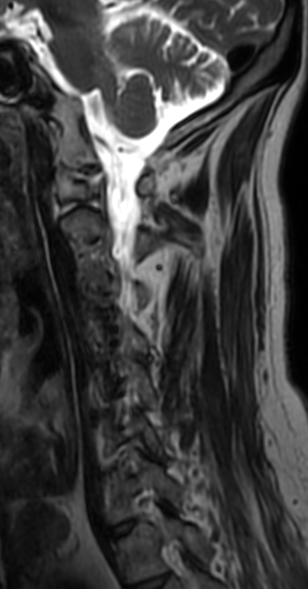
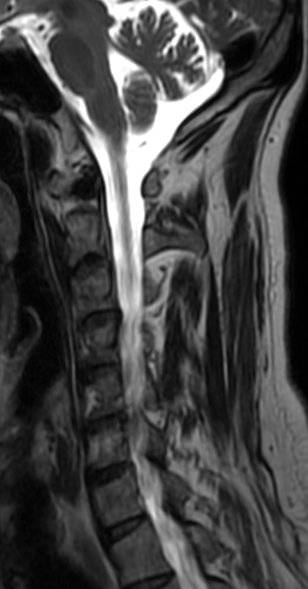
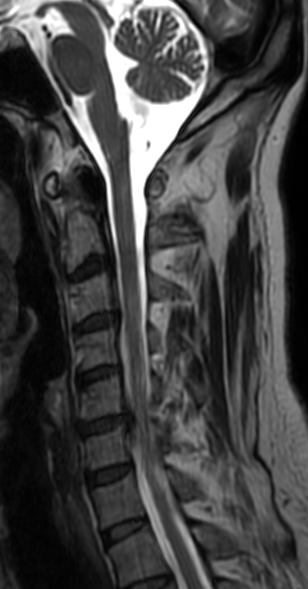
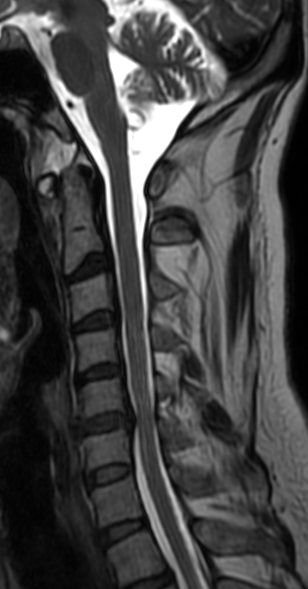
Images 1 to 4: sagittal T2-weighted MRI.
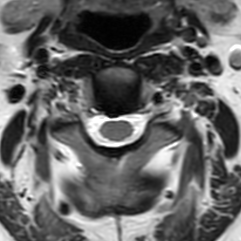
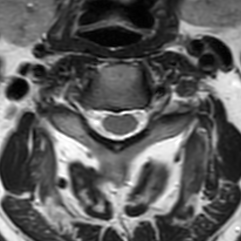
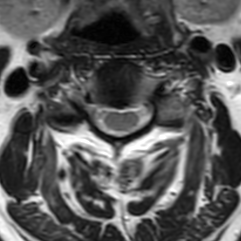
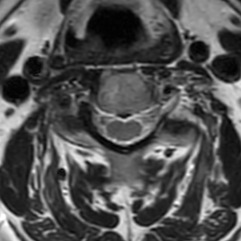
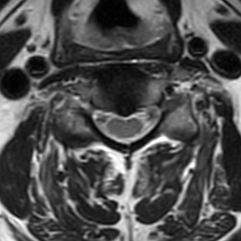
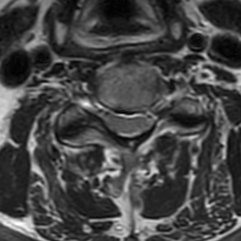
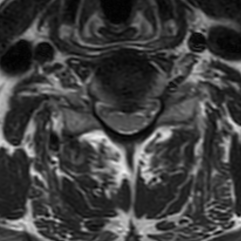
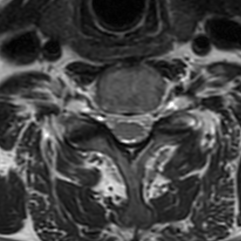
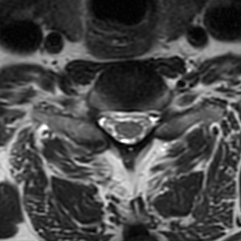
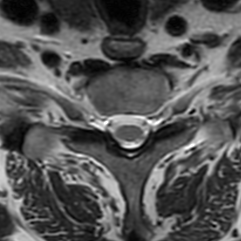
Images 5 to 14: axial T2-weighted MRI.
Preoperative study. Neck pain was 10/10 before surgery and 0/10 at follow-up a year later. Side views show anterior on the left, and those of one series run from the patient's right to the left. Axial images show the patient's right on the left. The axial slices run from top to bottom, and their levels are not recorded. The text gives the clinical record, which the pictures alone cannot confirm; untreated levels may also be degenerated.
Clinical diagnosis: symptomatic cervical spondylosis. Surgery treated C5/C6.